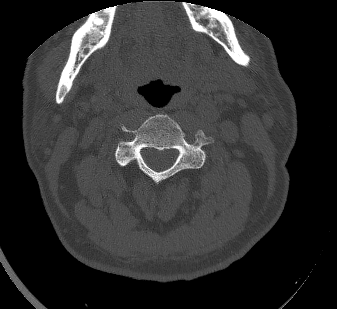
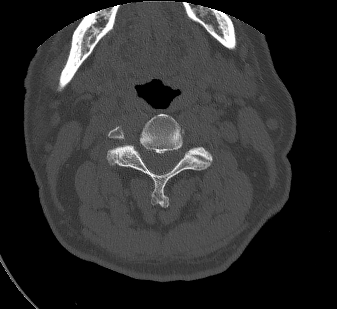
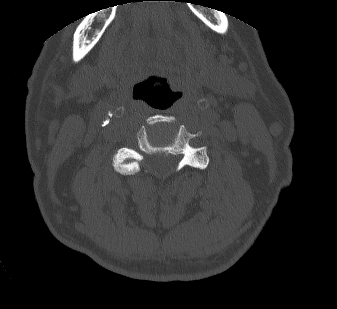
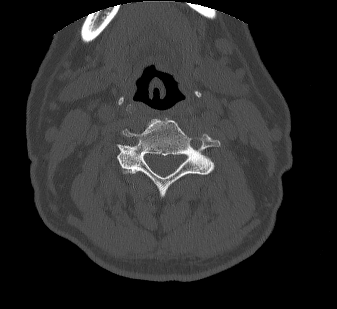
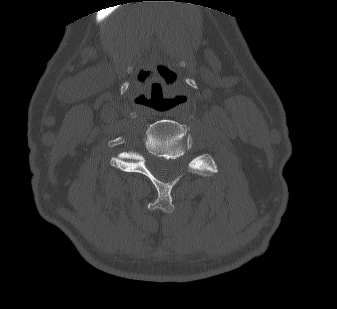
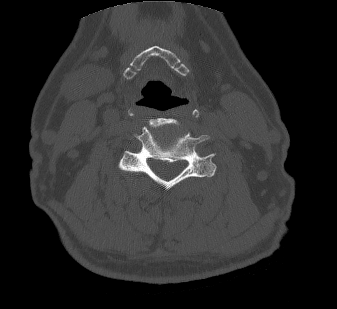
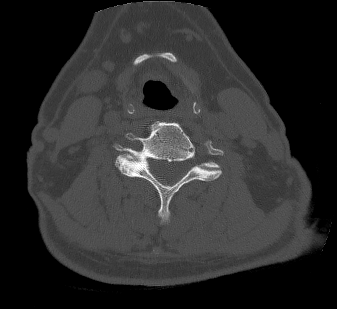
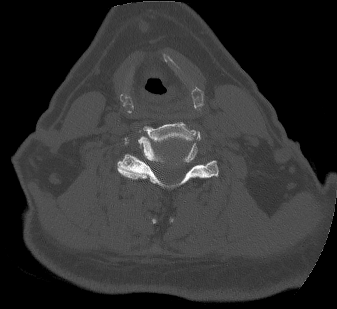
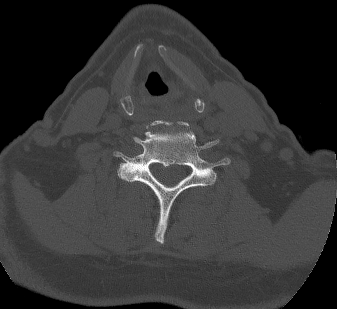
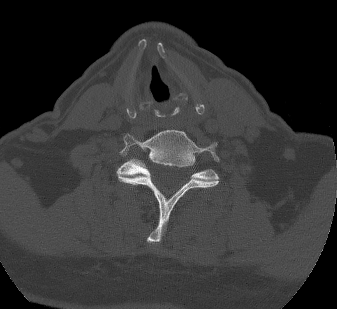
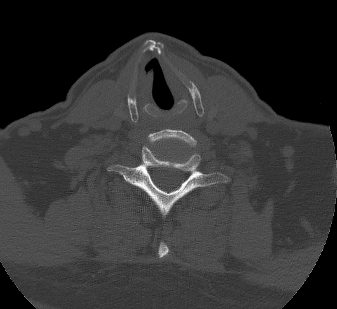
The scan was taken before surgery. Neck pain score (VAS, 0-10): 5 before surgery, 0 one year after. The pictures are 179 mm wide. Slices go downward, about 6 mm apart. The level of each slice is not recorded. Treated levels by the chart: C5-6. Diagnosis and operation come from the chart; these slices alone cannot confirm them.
{"study": "transverse CT", "clinical_diagnosis": "cervical spondylosis", "operation": "anterior cervical discectomy and fusion (ACDF)"}